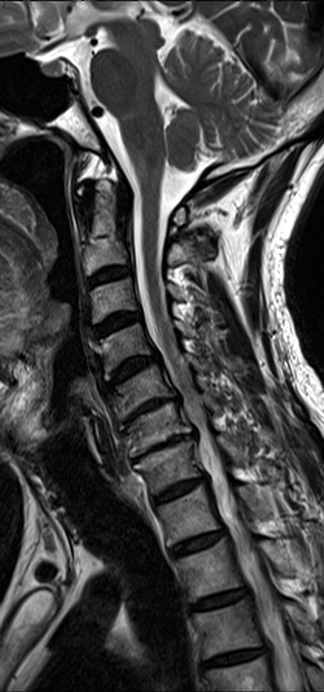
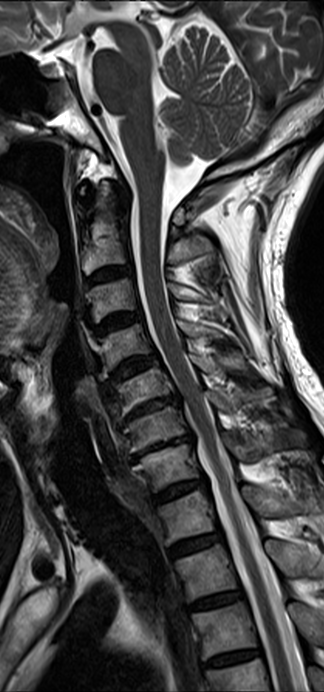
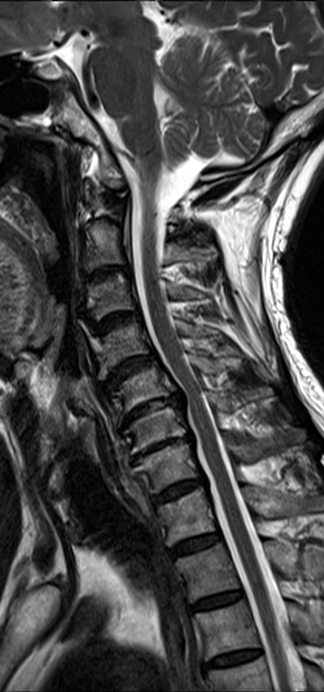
Images 1 to 3: T2-weighted MRI in the sagittal plane.
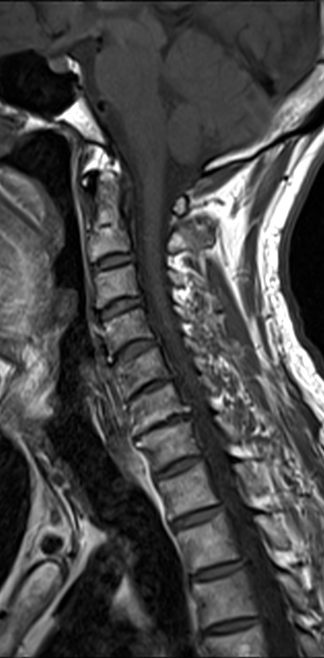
Image 4: T1-weighted MRI in the sagittal plane.
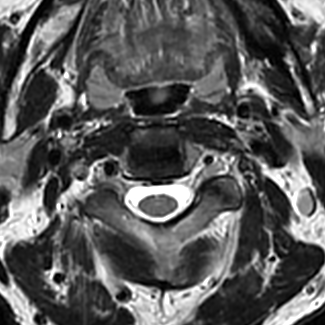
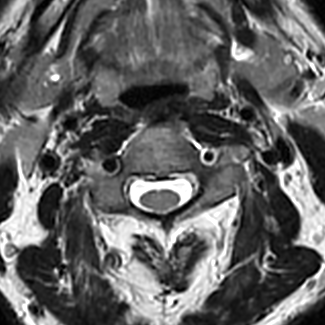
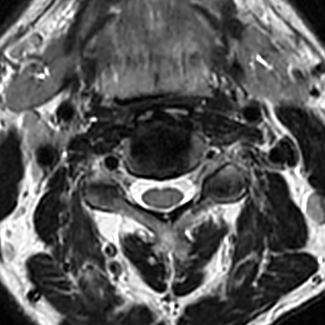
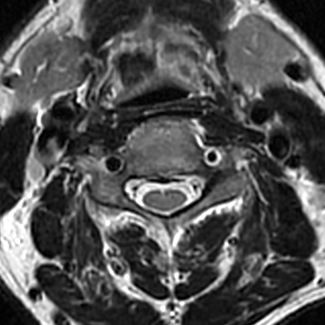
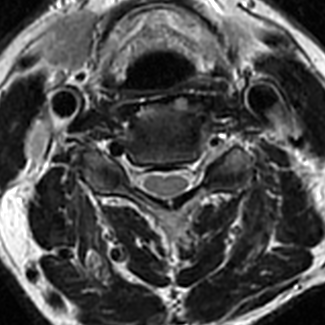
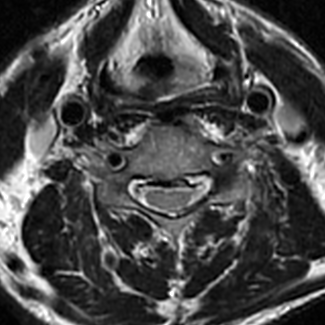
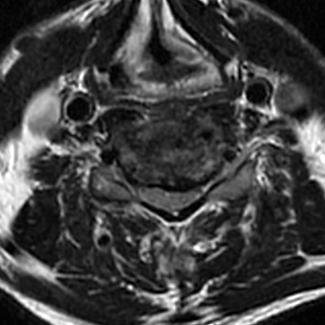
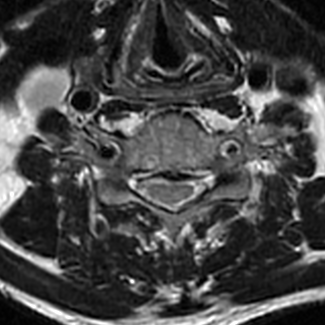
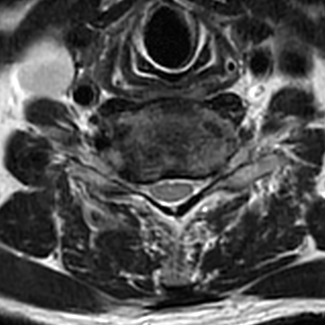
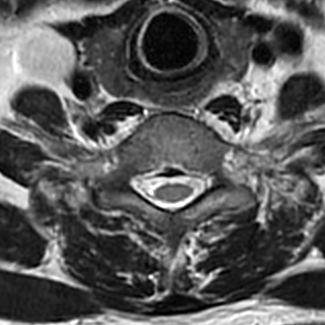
Images 5 to 14: transverse T2 MRI.
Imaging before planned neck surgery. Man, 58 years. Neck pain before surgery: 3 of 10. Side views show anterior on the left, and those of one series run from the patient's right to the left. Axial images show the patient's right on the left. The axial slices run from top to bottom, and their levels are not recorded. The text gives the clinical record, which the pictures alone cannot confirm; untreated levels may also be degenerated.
The clinical diagnosis was symptomatic cervical spondylosis. Two disc levels were treated: C4/C5 and C5/C6.